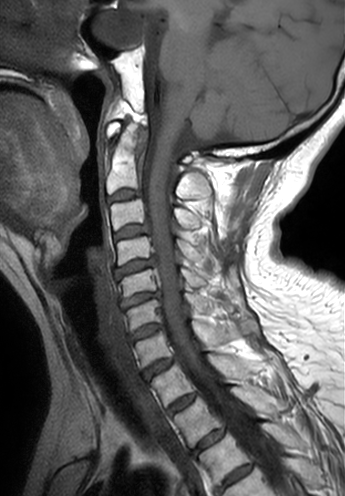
Image 1: sagittal T1-weighted MRI.
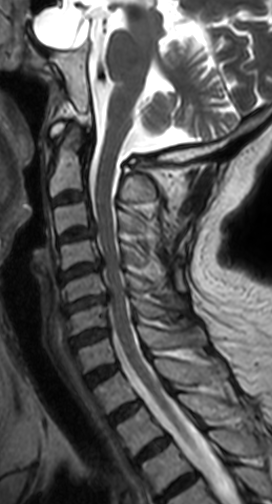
Image 2: sagittal T2-weighted MRI.
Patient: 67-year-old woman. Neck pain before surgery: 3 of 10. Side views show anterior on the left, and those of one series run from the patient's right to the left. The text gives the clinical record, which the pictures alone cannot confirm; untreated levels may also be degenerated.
Diagnosis: cervical spondylosis with both myelopathy and radiculopathy. The treated levels are C4-5 and C5-6.